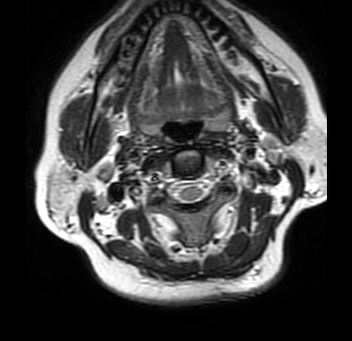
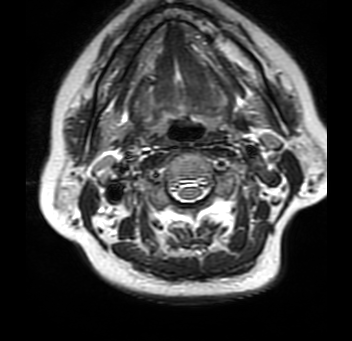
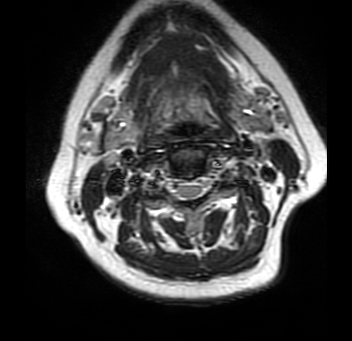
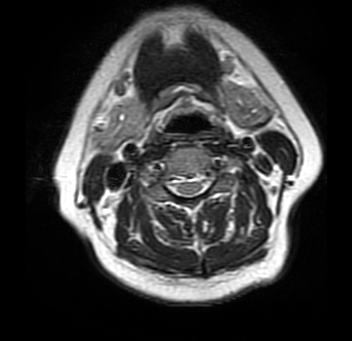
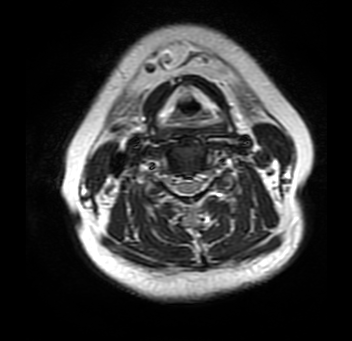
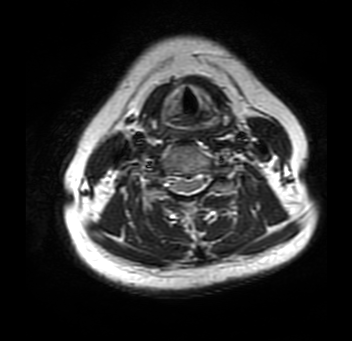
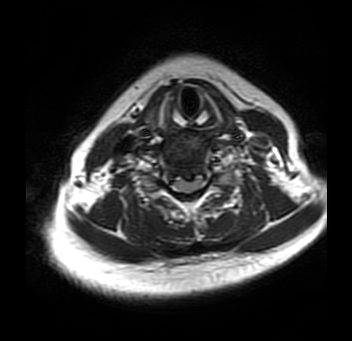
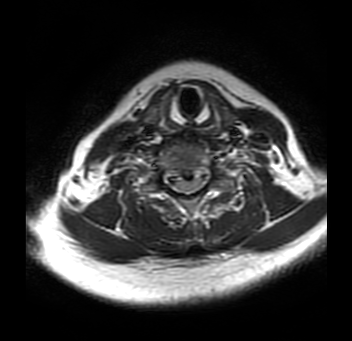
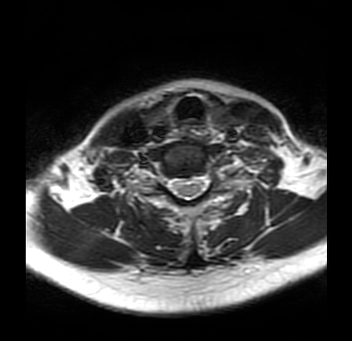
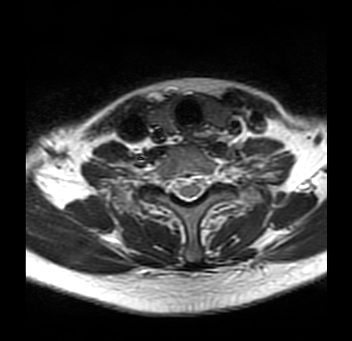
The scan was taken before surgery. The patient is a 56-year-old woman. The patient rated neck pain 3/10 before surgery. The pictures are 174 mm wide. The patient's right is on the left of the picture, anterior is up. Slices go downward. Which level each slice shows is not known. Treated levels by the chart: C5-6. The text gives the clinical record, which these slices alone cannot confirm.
Study: Cervical spine, T2-weighted MRI in the axial plane.
Clinical diagnosis: symptomatic cervical spondylosis. Treatment: ACDF.